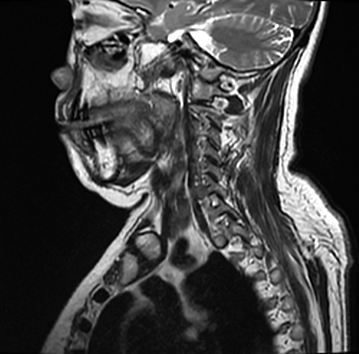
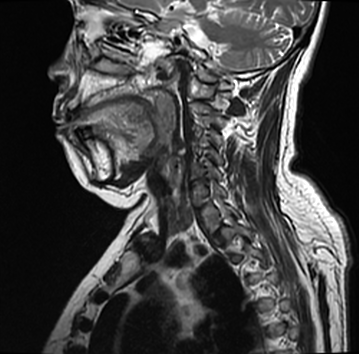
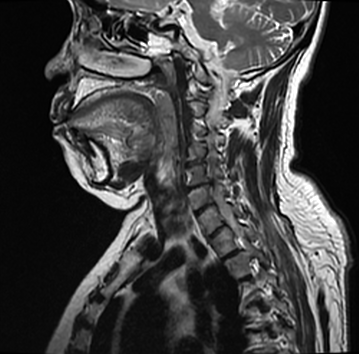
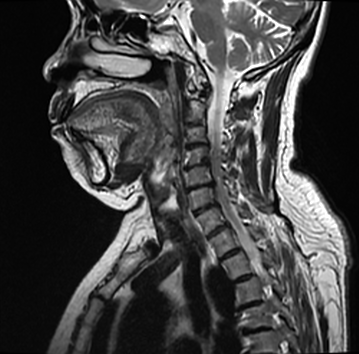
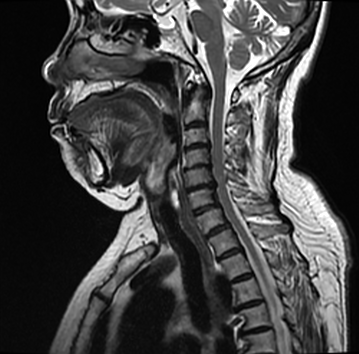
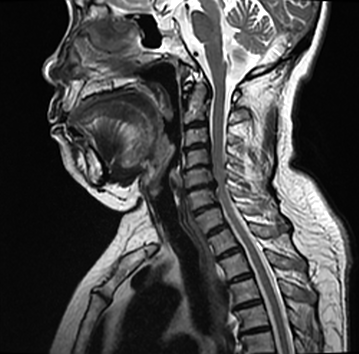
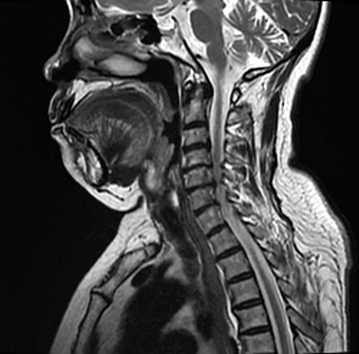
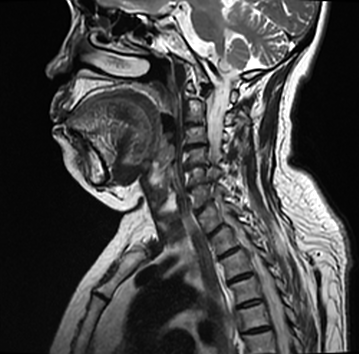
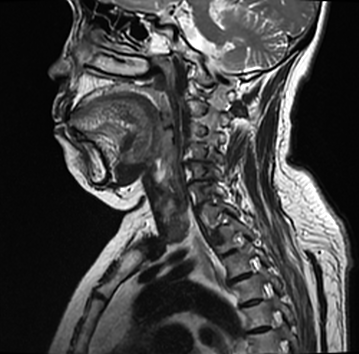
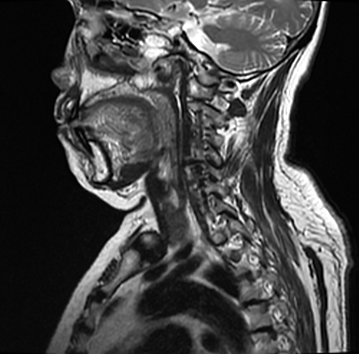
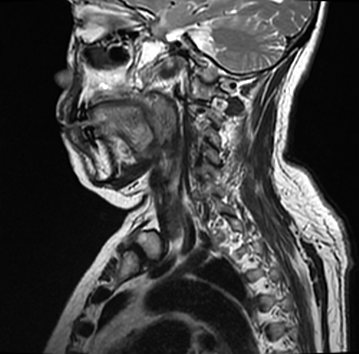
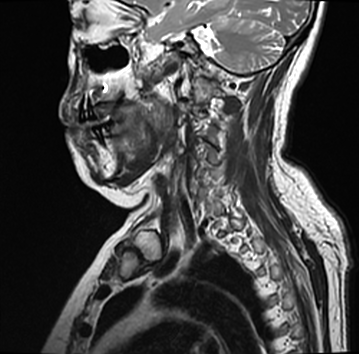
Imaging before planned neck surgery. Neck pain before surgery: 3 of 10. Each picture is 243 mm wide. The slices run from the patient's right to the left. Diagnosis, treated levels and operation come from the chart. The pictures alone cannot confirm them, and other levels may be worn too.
Cervical spine, T2-weighted MRI in the sagittal plane. Clinical diagnosis: cervical spondylosis with both myelopathy and radiculopathy. The treated levels are C4/C5 and C5/C6.